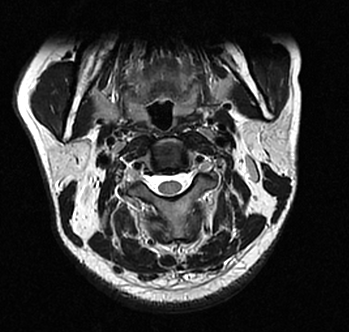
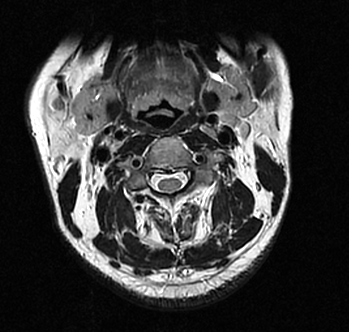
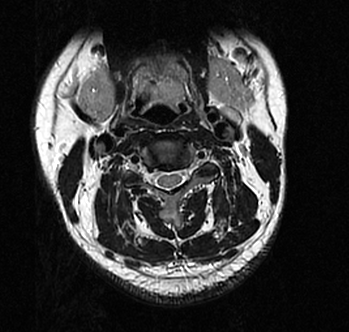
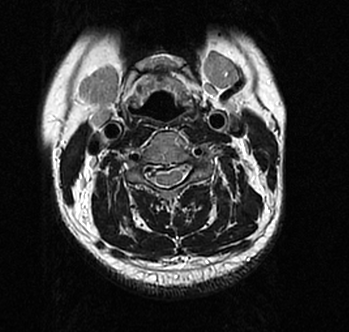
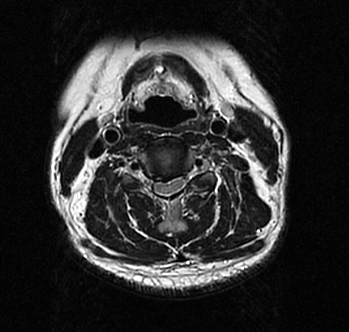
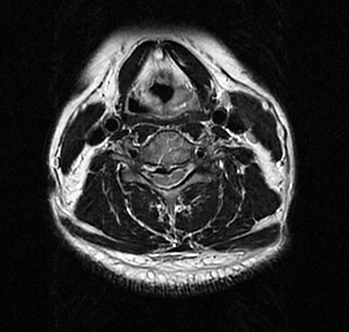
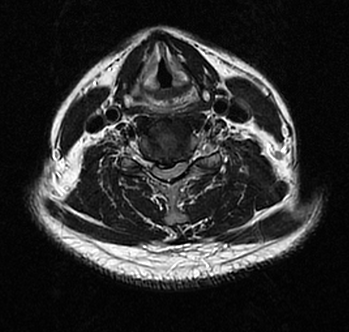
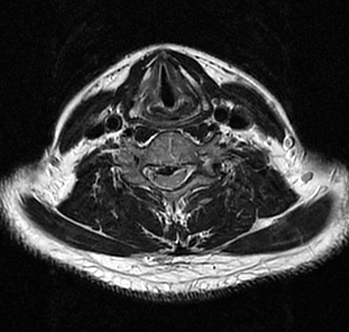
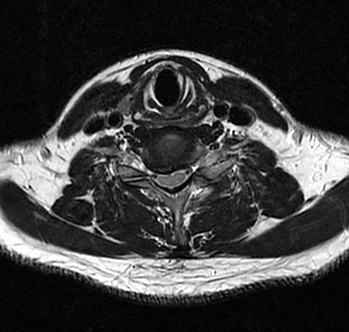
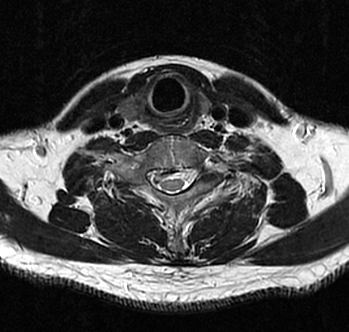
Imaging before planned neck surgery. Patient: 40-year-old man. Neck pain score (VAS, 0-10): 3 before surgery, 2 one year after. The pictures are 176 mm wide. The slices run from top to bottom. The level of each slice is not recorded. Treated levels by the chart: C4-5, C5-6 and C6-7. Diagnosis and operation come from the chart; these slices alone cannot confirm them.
T2-weighted MRI in the axial plane of the cervical spine. The patient has cervical spondylosis with both myelopathy and radiculopathy.